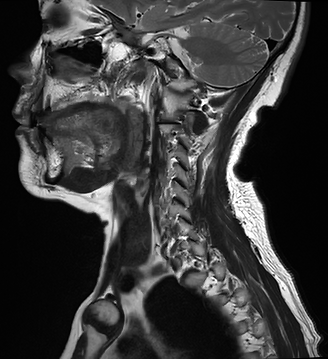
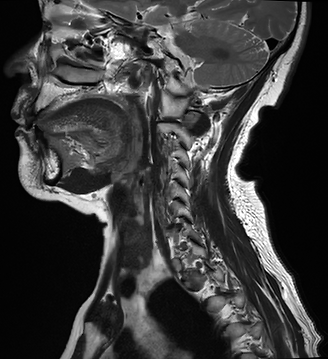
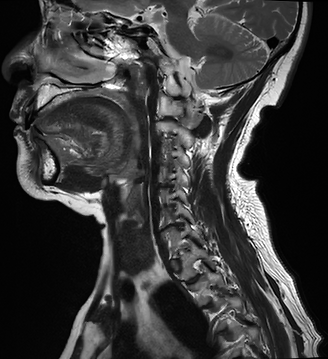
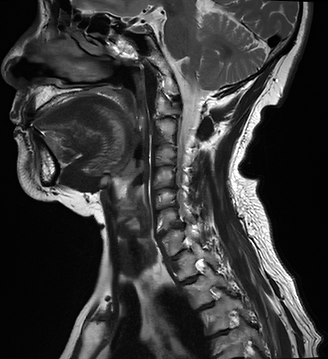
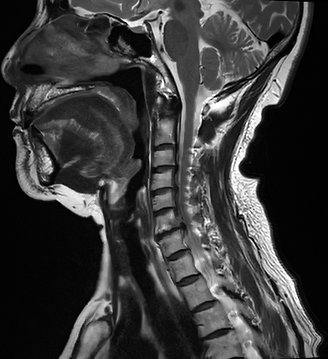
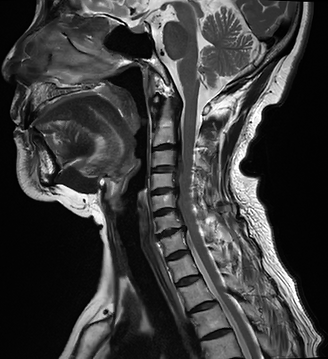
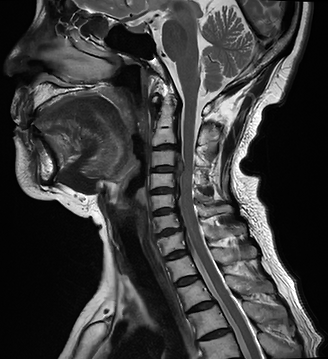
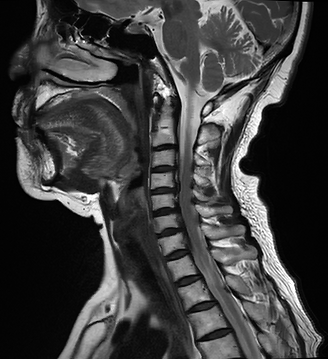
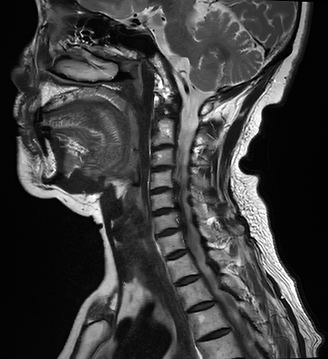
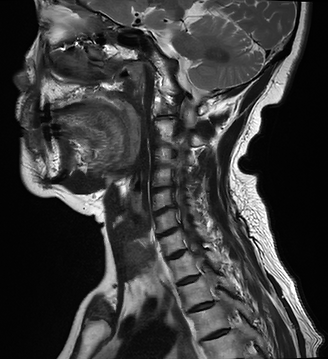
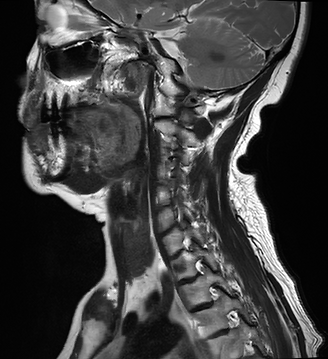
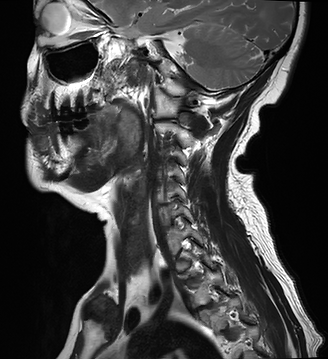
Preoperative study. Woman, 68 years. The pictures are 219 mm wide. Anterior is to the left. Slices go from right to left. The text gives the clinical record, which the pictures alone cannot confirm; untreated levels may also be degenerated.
Study: This is a sagittal T2 MRI of the neck.
Clinical diagnosis: spondylosis of the cervical spine. Two disc levels were treated: C3/C4 and C4/C5.